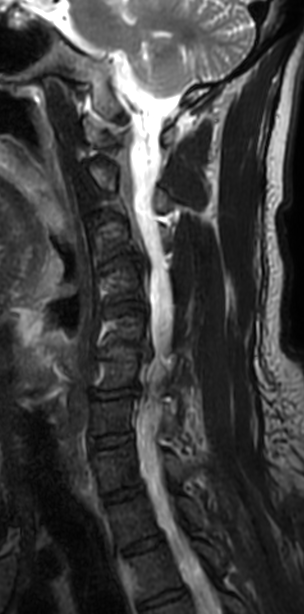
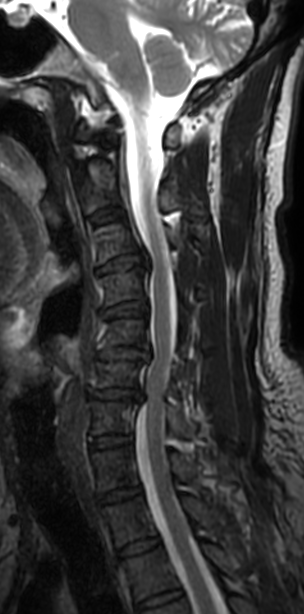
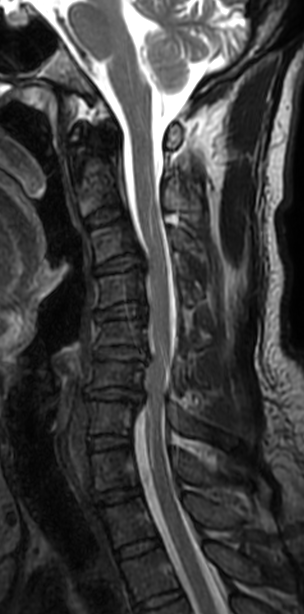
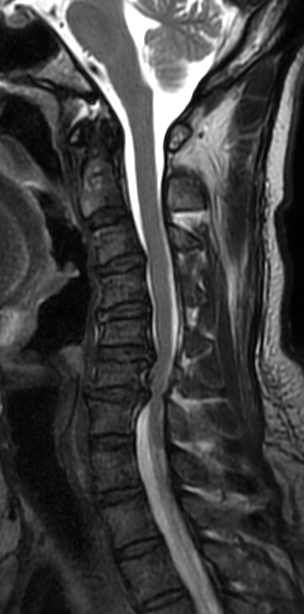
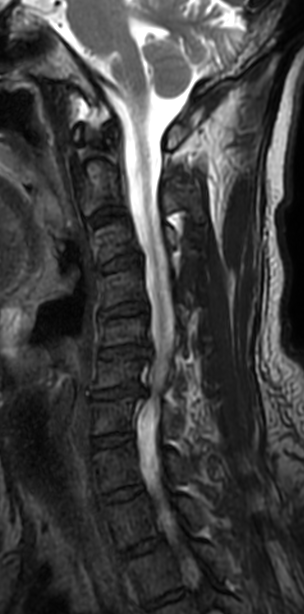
Images 1 to 5: sagittal T2-weighted MRI.
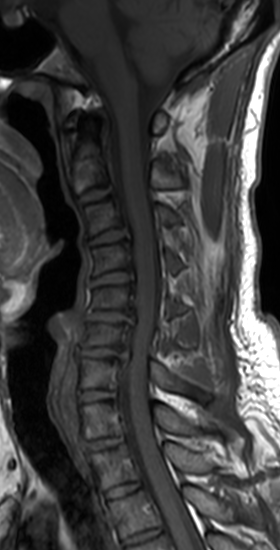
Image 6: sagittal T1-weighted MRI.
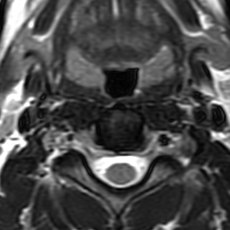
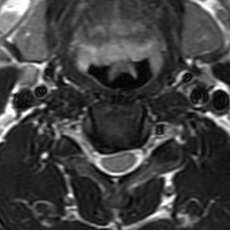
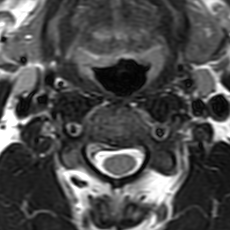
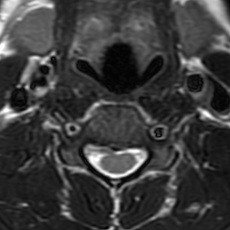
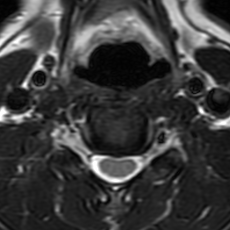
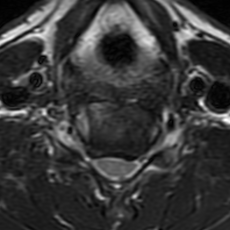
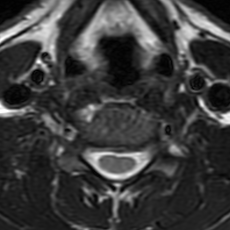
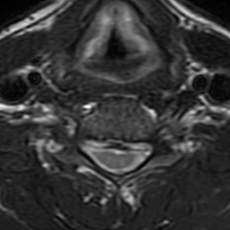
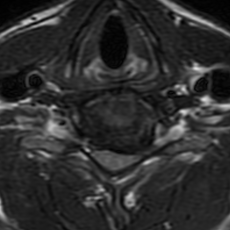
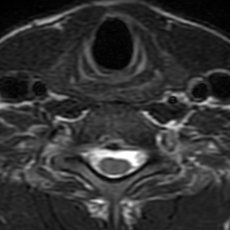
Images 7 to 16: transverse T2 MRI.
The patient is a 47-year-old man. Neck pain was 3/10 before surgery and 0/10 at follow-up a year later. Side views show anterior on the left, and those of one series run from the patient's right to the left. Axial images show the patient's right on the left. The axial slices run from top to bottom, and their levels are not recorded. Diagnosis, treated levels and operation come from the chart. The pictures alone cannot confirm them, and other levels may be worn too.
- Clinical diagnosis: cervical spondylosis.
- The levels chosen for surgery are C5/C6 and C6/C7.